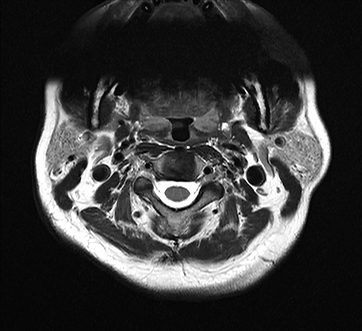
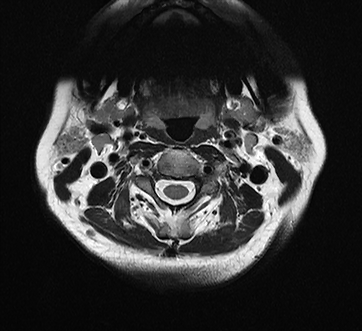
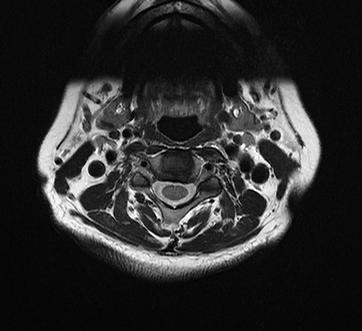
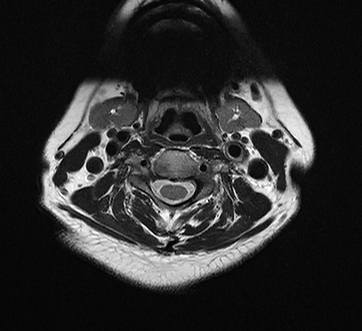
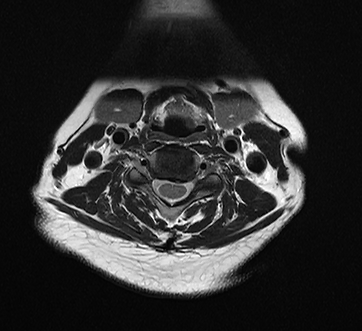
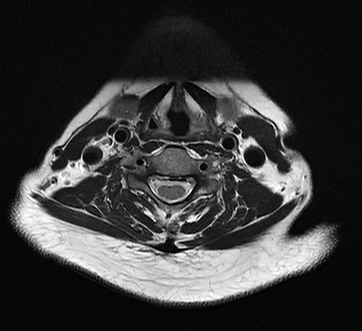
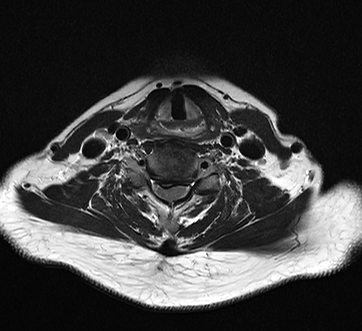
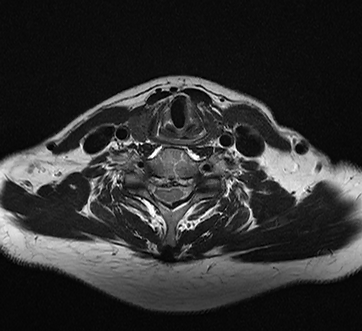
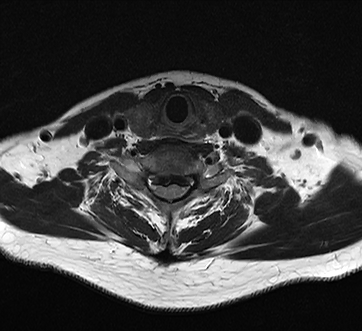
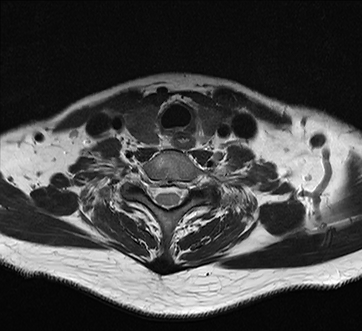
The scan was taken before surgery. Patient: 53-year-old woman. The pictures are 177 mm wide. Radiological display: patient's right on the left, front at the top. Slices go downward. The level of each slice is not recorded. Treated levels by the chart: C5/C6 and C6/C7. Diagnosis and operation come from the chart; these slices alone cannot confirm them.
- Transverse T2 MRI of the cervical spine.
- The patient has spondylosis of the cervical spine.
- Treatment: ACDF.